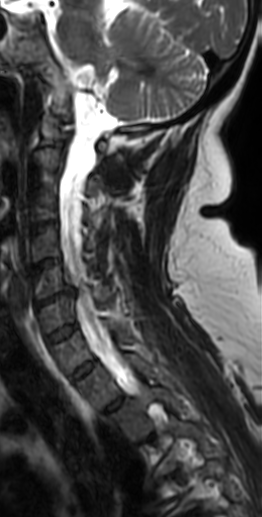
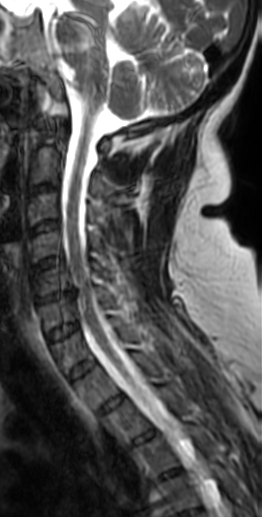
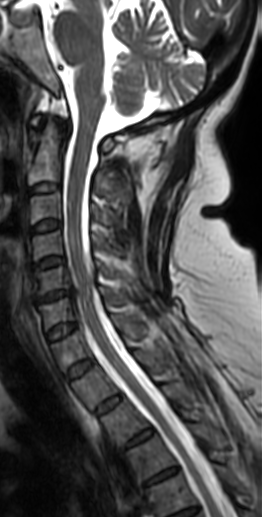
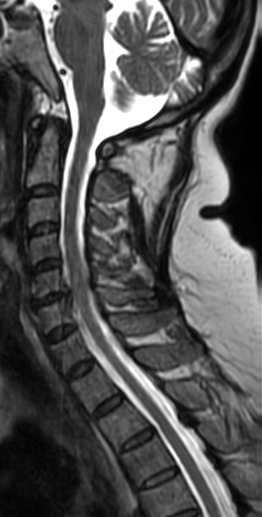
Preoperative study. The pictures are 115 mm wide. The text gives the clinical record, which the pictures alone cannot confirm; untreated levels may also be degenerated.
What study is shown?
This is a sagittal T2-weighted MRI of the neck.
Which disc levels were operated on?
C5/C6.
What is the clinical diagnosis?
Spondylosis of the cervical spine.
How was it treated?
The patient went on to ACDF at C5/C6.